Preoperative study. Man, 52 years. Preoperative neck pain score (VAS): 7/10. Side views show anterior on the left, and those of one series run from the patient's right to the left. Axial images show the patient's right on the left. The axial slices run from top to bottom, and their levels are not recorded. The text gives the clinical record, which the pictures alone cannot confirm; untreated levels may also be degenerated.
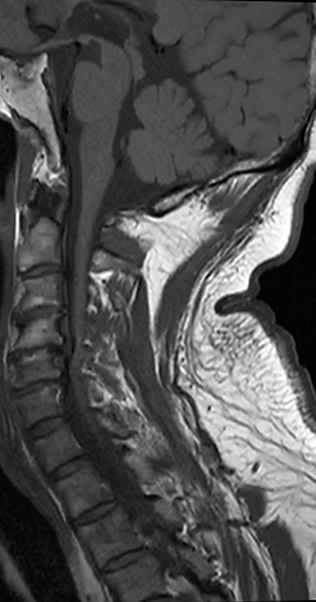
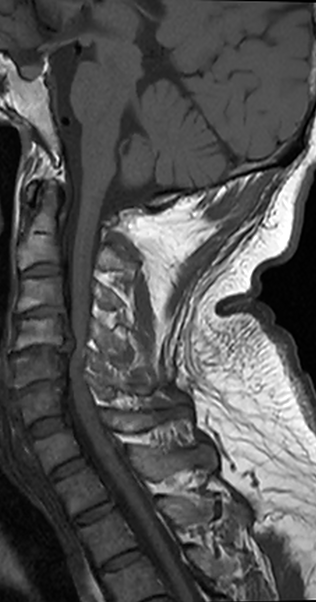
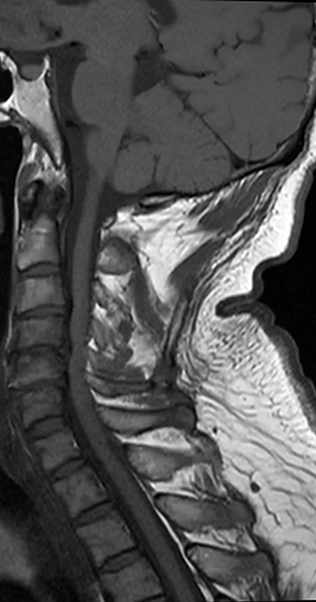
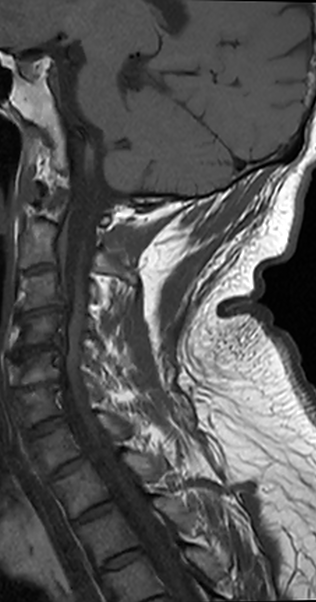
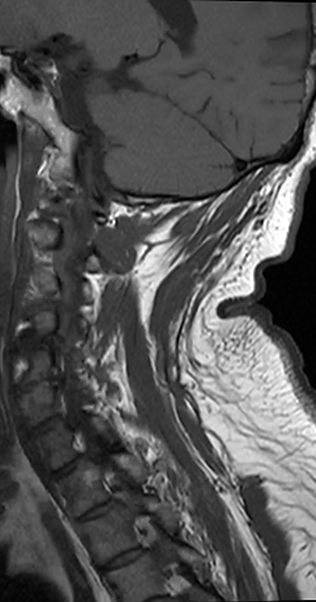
Images 1 to 5: sagittal T1 MRI.
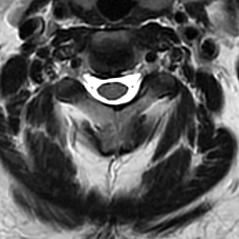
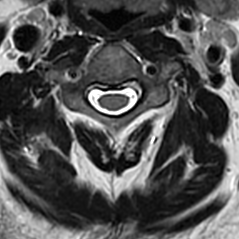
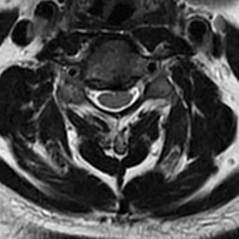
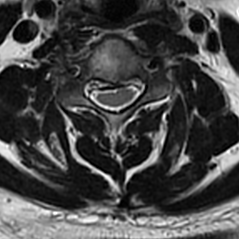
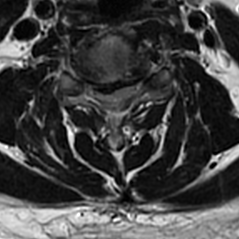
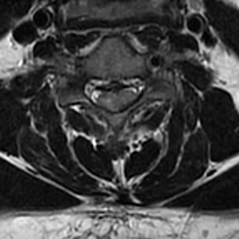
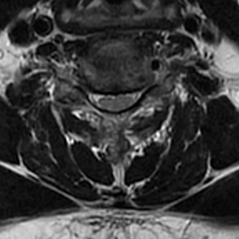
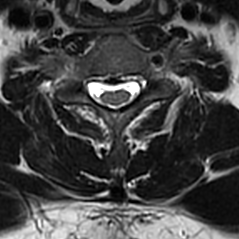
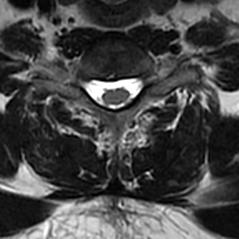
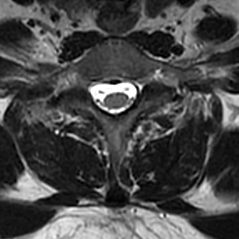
Images 6 to 15: axial T2-weighted MRI.
Diagnosis: cervical spondylosis. Surgery treated C4-5 and C5-6. The patient went on to ACCF of C5, which treats C4-5 and C5-6.